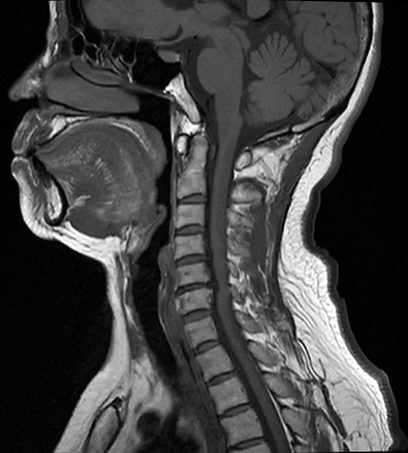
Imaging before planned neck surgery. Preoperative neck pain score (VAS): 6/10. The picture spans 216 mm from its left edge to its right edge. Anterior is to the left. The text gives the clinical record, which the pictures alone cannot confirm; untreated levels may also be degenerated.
Study: Cervical spine, T1-weighted MRI in the sagittal plane.
Diagnosis: spondylosis of the cervical spine. Two disc levels were treated: C4-C5 and C5-C6. The patient went on to anterior cervical discectomy and fusion (ACDF) at C4-C5 and C5-C6.